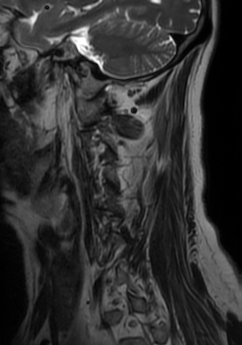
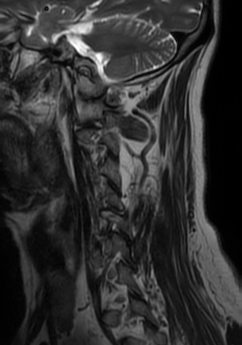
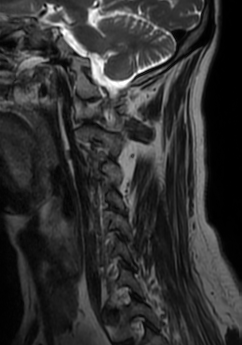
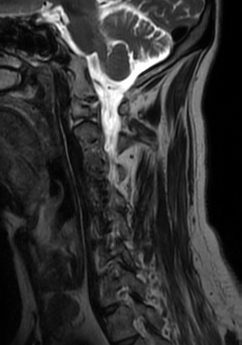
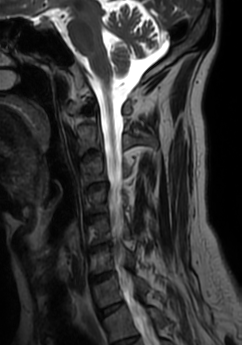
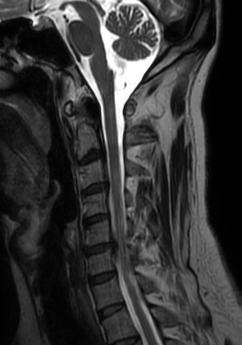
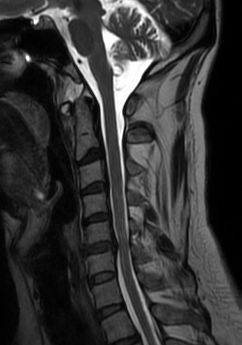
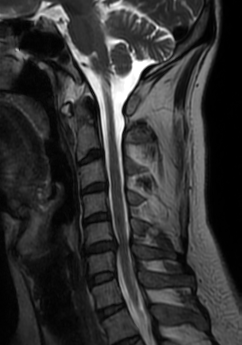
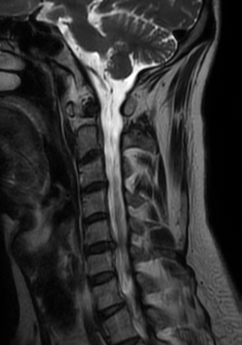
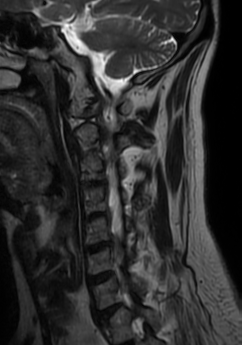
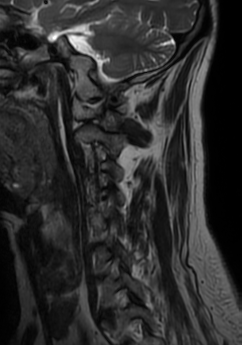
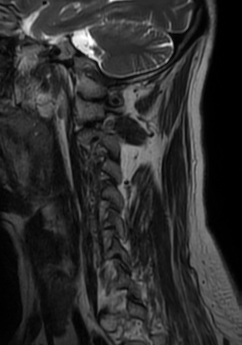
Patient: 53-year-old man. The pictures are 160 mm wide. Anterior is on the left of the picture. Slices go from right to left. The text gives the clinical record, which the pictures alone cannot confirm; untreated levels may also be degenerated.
Cervical spine, sagittal T2 MRI. Clinical diagnosis: cervical spondylosis. Surgery treated C5-6.